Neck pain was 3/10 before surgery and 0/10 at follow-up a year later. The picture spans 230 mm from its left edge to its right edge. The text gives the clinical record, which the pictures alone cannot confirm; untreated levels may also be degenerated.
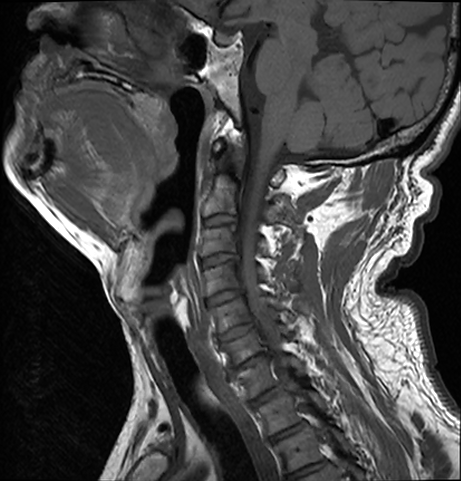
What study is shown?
This is a sagittal T1 MRI of the neck.
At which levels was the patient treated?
C3-4, C4-5, C5-6 and C6-7.
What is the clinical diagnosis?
Cervical spondylosis.
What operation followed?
Surgery was anterior cervical discectomy and fusion at C3-4, C4-5, C5-6 and C6-7.